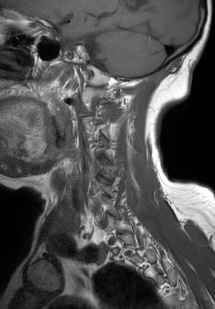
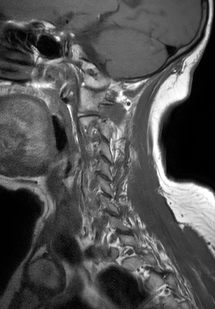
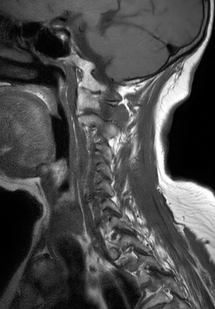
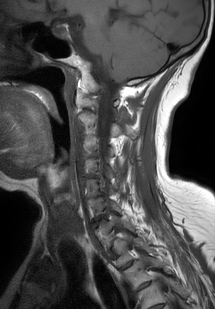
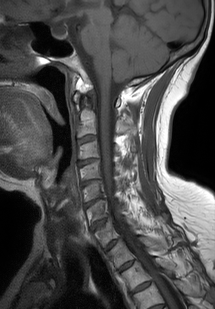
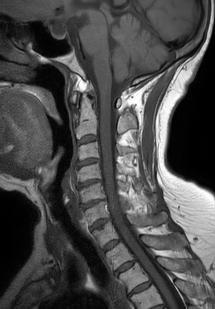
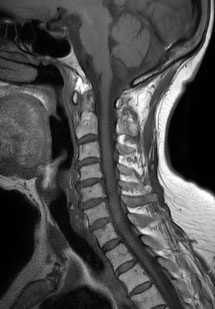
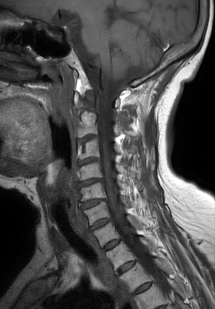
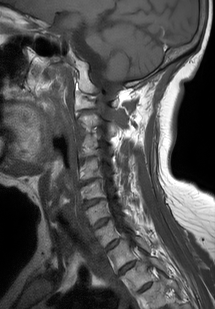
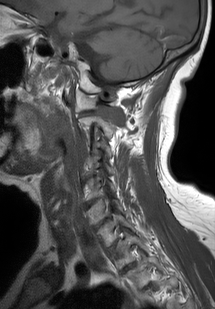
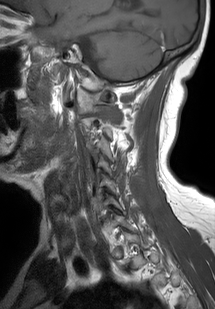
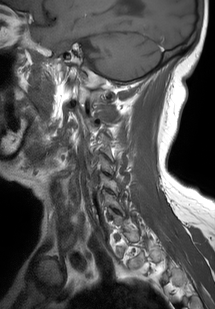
Images 1 to 12: sagittal T1-weighted MRI.
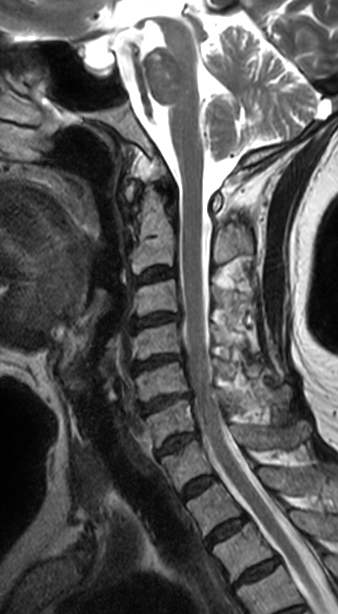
Image 13: sagittal T2 MRI.
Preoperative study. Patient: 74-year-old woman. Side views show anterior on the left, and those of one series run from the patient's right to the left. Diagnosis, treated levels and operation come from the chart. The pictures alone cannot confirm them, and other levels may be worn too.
The patient has cervical spondylosis. The level chosen for surgery is C5-6. Treatment: anterior cervical discectomy and fusion (ACDF), C5-6.